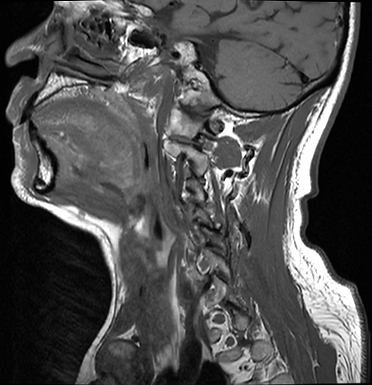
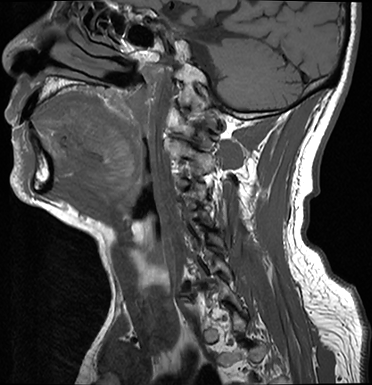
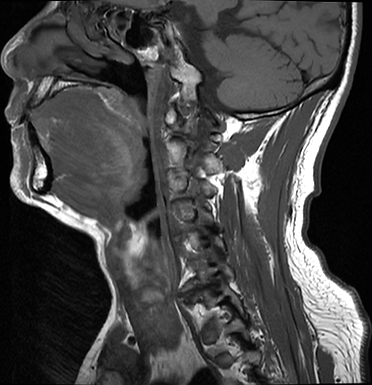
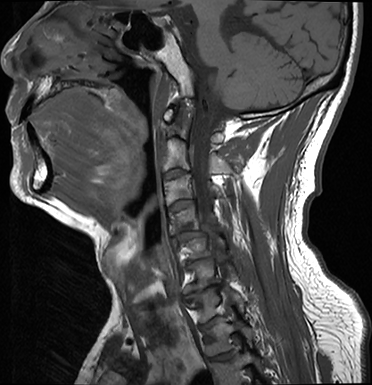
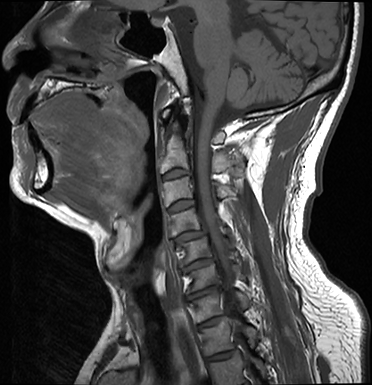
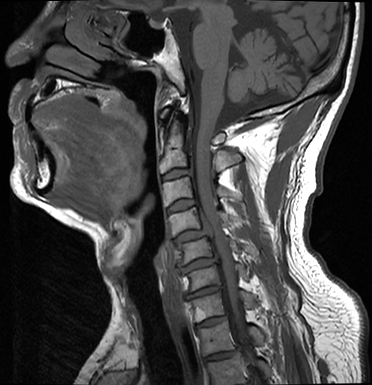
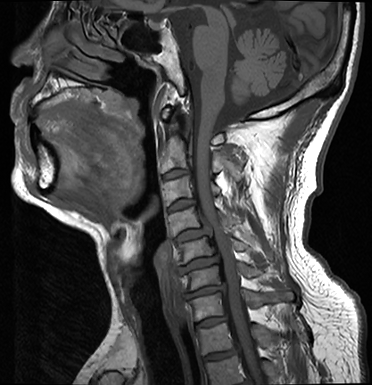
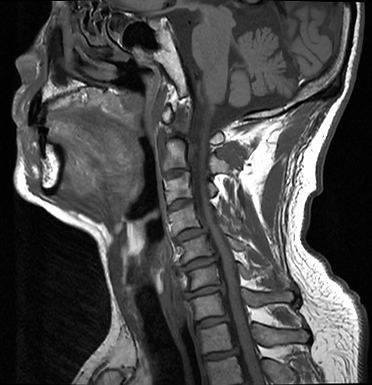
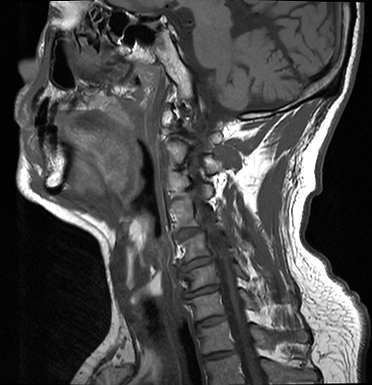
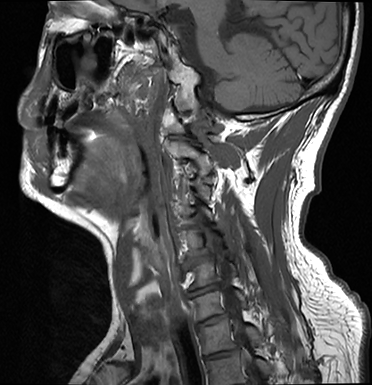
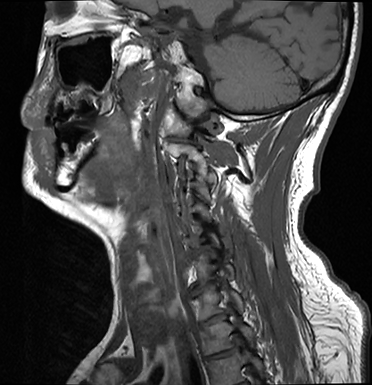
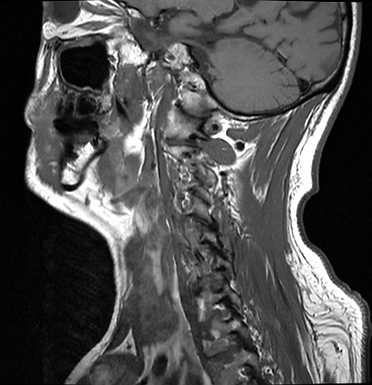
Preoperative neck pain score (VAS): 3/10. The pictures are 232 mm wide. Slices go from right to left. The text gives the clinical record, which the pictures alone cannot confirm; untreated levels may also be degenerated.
This is a sagittal T1 MRI of the neck. The patient has spondylosis of the cervical spine. The levels chosen for surgery are C4/C5, C5/C6 and C6/C7. The patient went on to anterior cervical discectomy and fusion (ACDF) at C4/C5, C5/C6 and C6/C7.